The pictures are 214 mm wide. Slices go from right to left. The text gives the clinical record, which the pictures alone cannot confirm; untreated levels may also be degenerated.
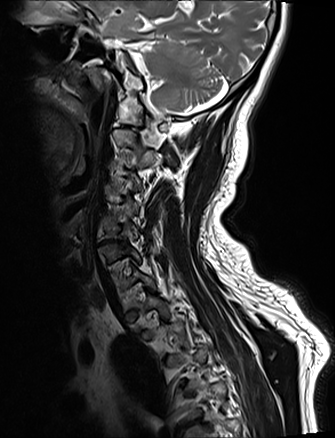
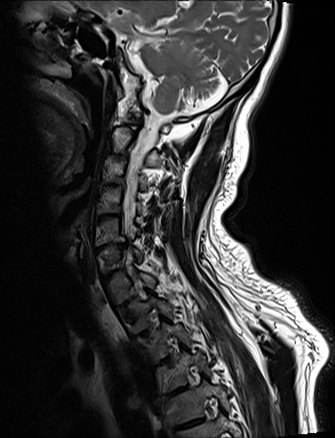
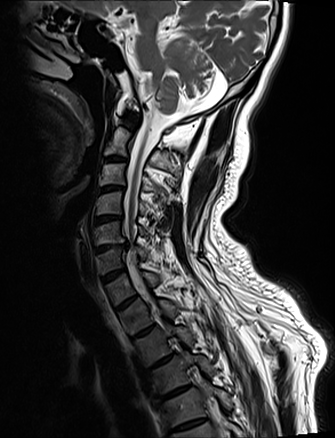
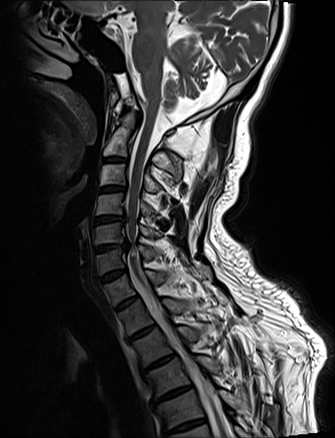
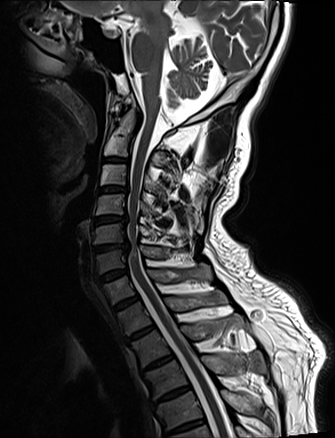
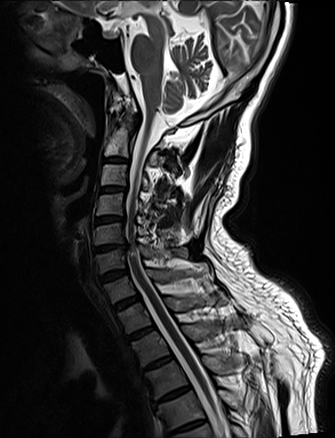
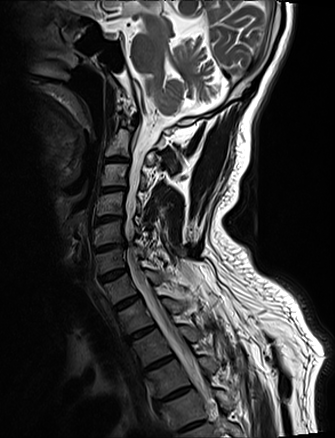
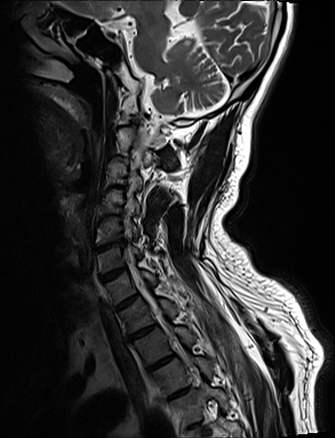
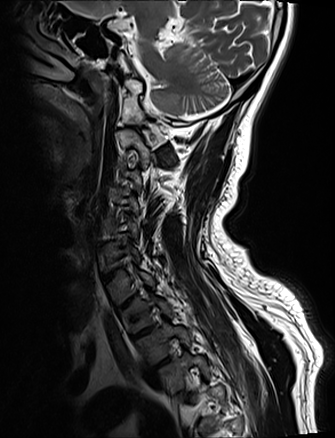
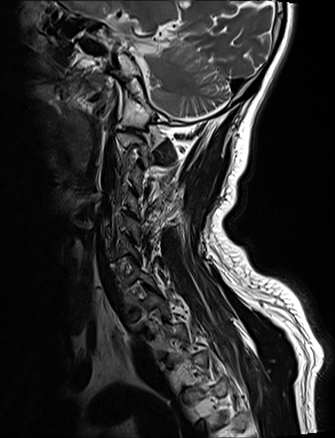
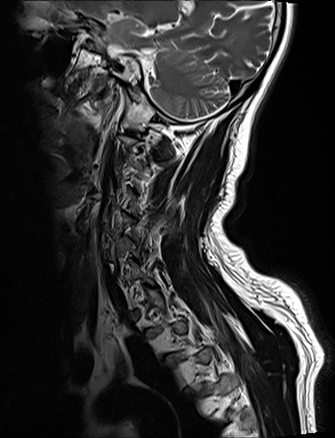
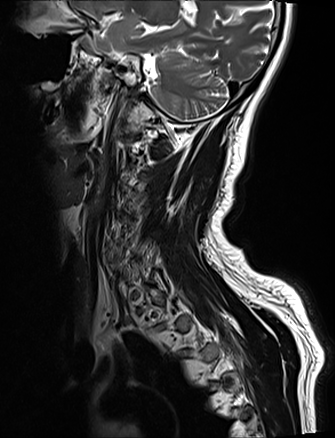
Cervical spine, sagittal T2 MRI. The patient has spondylosis of the cervical spine. The levels chosen for surgery are C4/C5 and C5/C6.